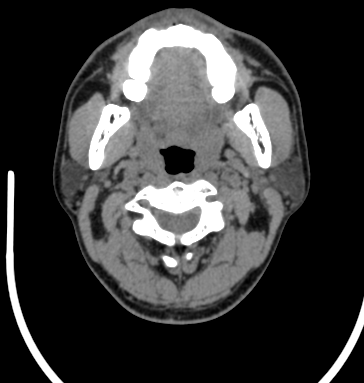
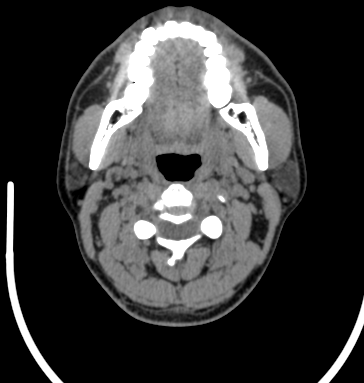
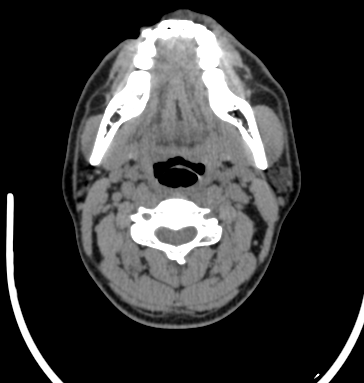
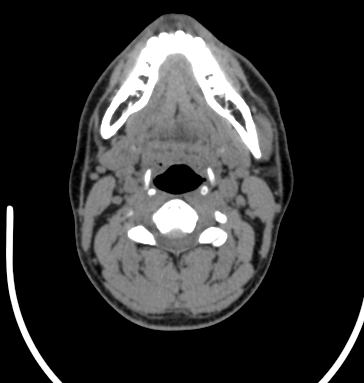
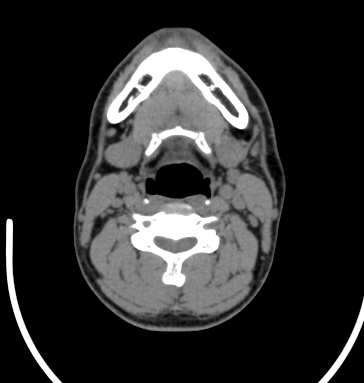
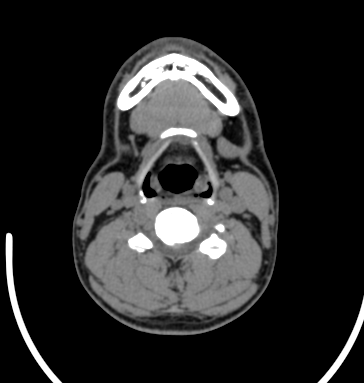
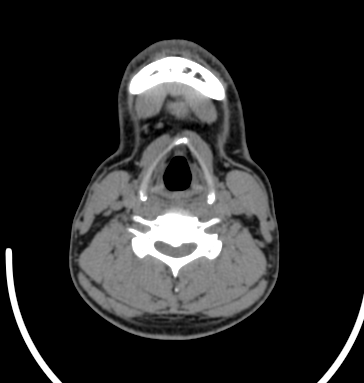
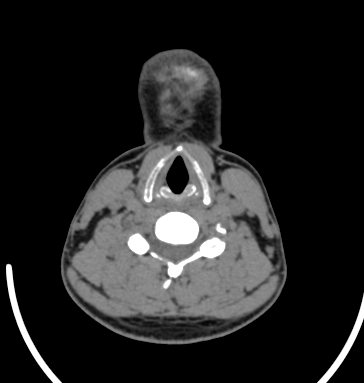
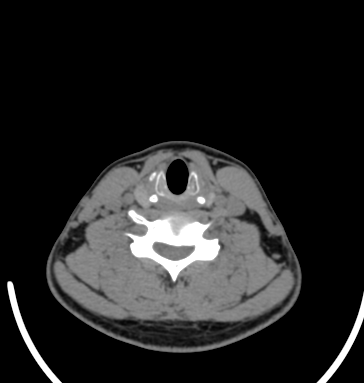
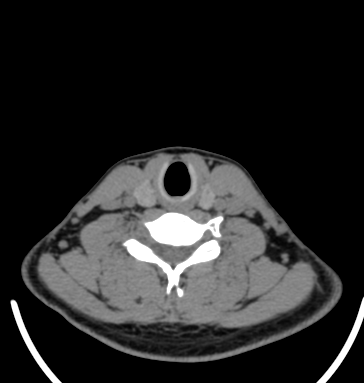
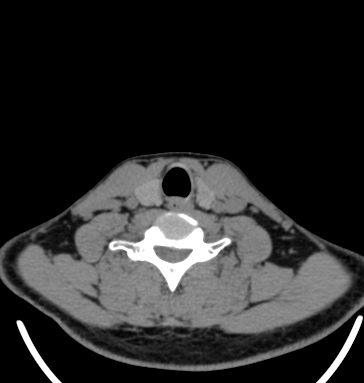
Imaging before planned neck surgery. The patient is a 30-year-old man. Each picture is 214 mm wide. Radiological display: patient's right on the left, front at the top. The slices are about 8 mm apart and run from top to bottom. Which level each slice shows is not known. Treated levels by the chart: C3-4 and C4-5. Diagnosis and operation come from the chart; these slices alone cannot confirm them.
{"study": "axial CT in a soft-tissue window", "clinical_diagnosis": "cervical spondylosis", "operation": "ACDF"}